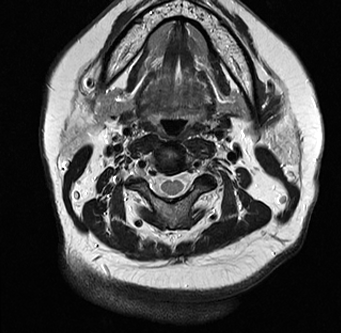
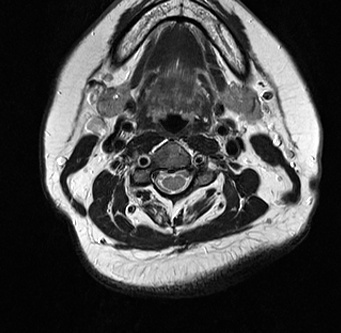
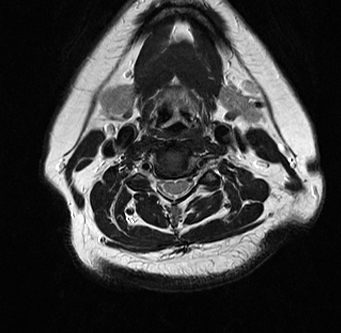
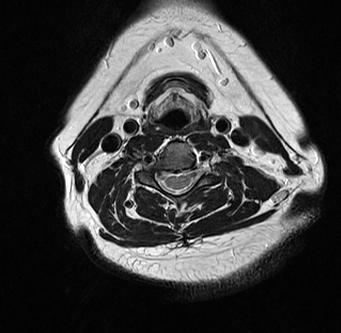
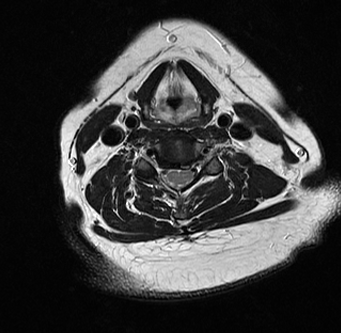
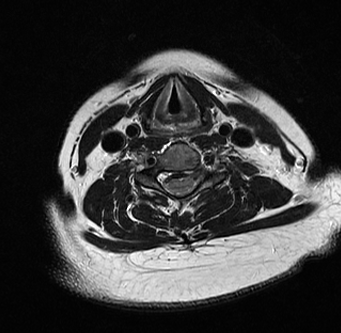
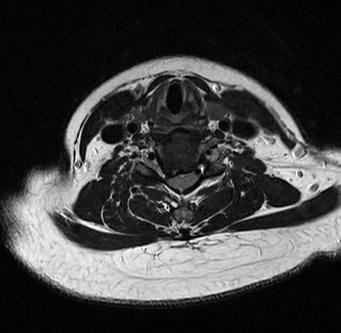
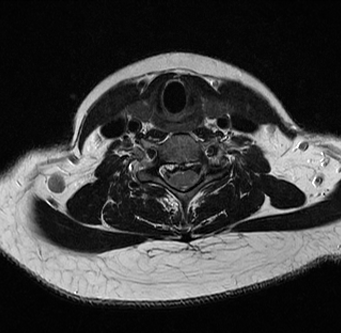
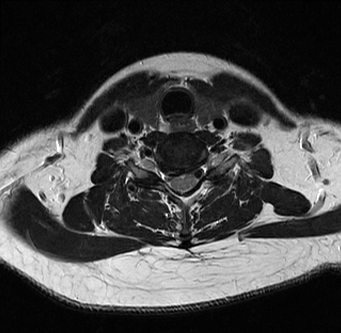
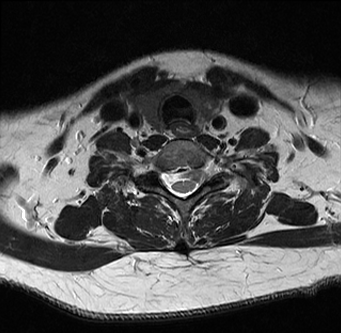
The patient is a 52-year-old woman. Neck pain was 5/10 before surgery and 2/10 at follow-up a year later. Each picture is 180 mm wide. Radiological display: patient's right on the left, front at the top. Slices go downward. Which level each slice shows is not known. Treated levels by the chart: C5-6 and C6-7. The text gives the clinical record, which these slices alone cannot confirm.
{"study": "axial T2-weighted MRI", "clinical_diagnosis": "cervical spondylosis", "operation": "anterior cervical corpectomy and fusion (ACCF)"}